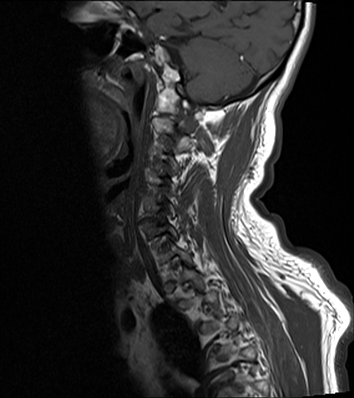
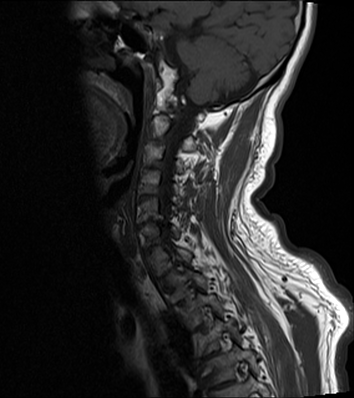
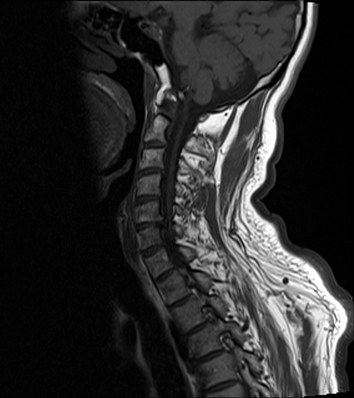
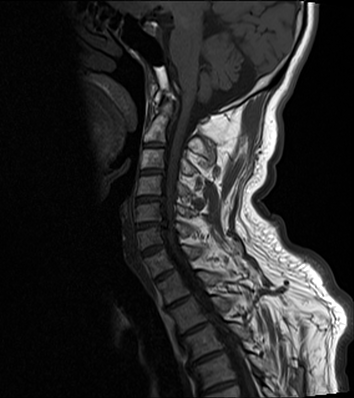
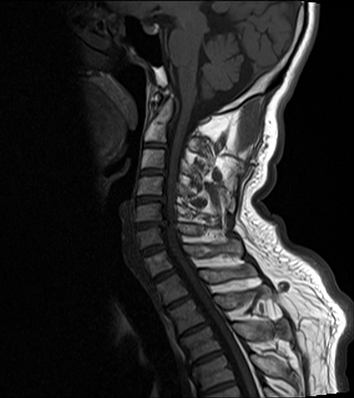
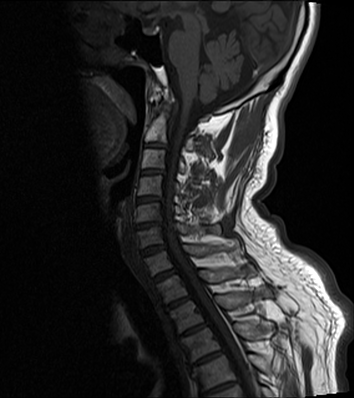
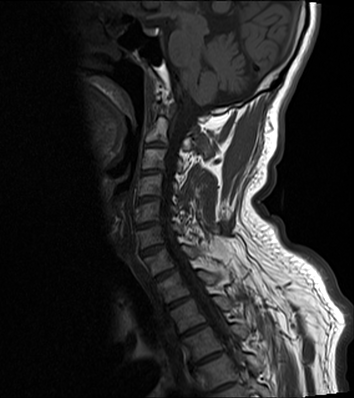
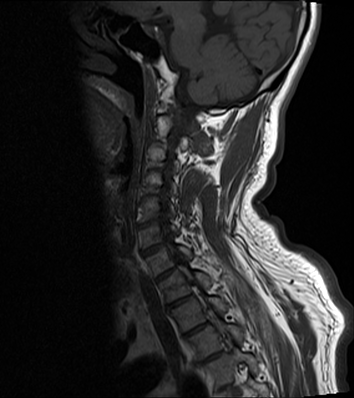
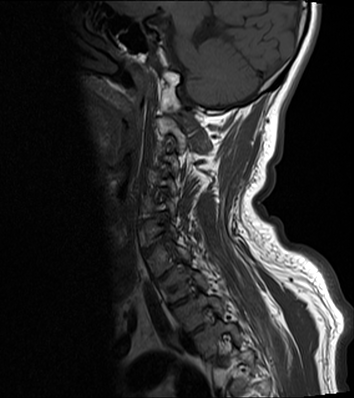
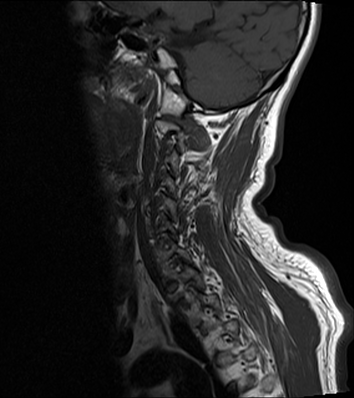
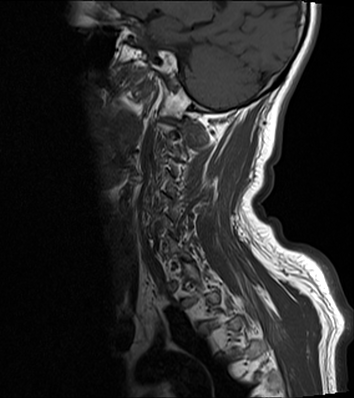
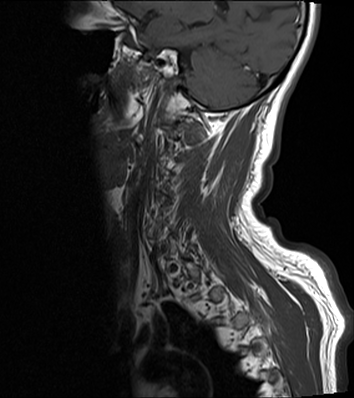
Images 1 to 12: sagittal T1-weighted MRI.
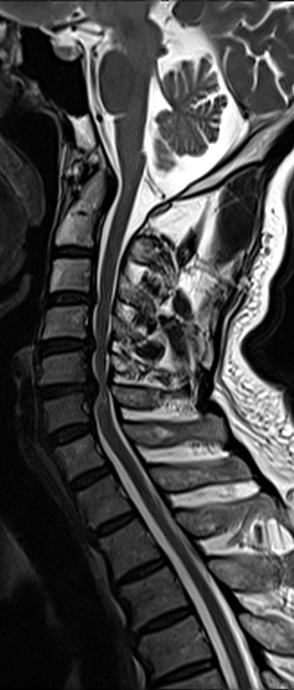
Image 13: sagittal T2 MRI.
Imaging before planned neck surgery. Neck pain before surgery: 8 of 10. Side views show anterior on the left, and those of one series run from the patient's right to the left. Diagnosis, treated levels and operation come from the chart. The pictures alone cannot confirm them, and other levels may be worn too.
The patient has cervical spondylosis. The levels chosen for surgery are C4/C5 and C5/C6. The patient went on to anterior cervical corpectomy and fusion of C5, which treats C4/C5 and C5/C6.